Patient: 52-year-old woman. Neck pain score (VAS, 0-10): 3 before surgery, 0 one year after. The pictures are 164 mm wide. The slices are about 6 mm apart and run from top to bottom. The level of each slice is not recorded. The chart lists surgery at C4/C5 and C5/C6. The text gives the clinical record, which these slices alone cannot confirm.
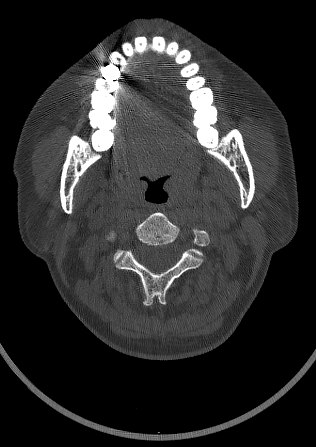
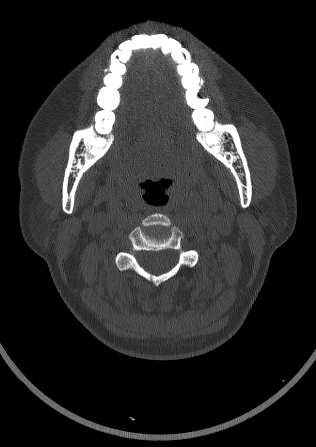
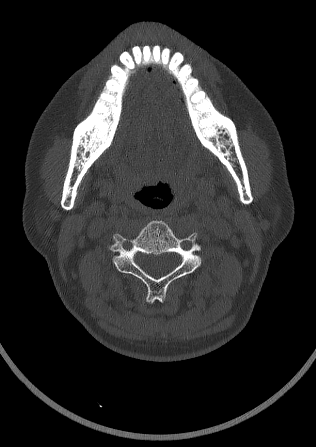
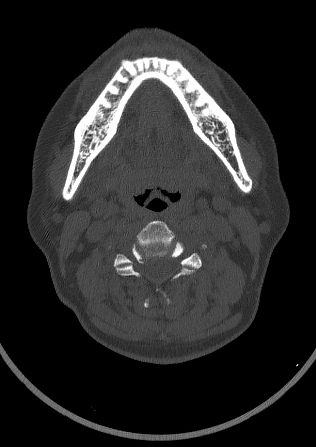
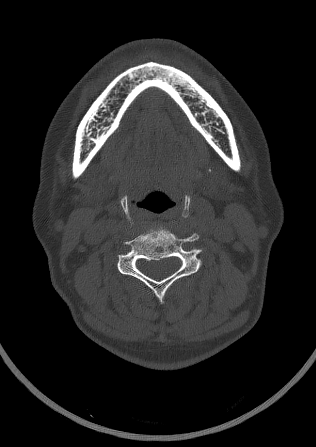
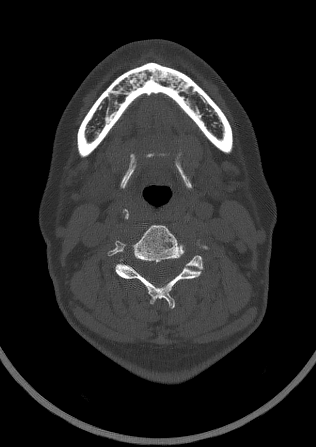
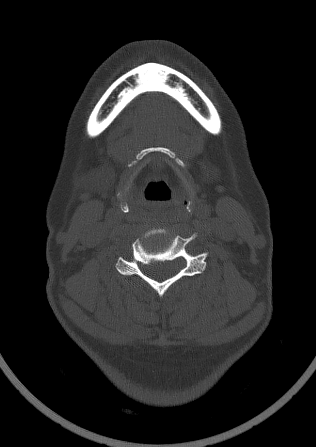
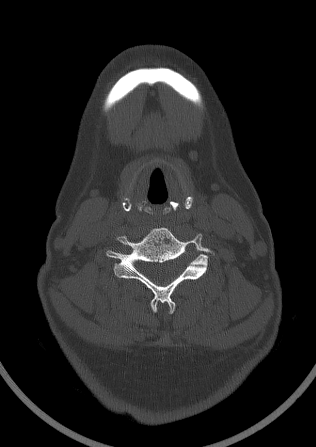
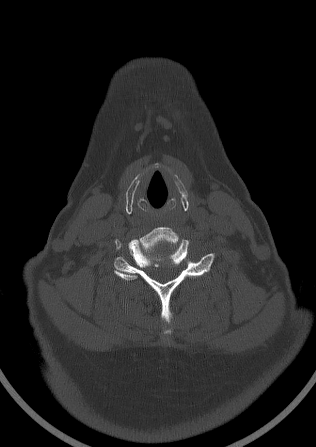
This is a transverse CT of the neck. Clinical diagnosis: cervical spondylosis. Surgery was anterior cervical discectomy and fusion (ACDF).